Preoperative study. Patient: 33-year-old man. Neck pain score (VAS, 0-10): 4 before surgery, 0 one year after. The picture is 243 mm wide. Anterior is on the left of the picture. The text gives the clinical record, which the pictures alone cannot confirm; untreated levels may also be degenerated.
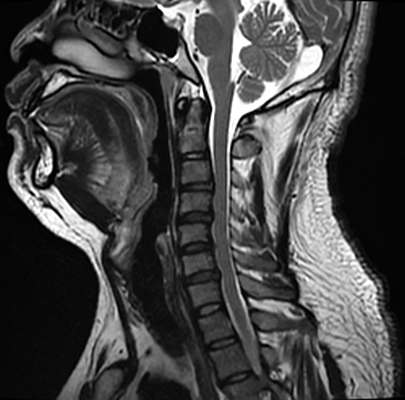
Sagittal T2 MRI of the cervical spine. Diagnosis: symptomatic cervical spondylosis. The levels chosen for surgery are C5-C6 and C6-C7.